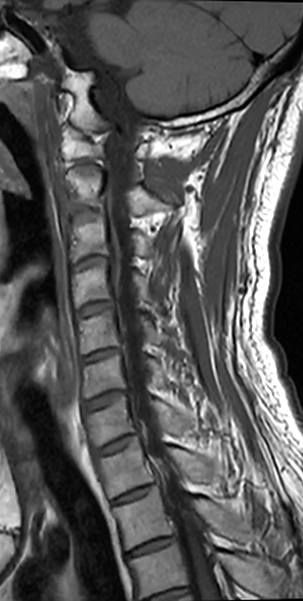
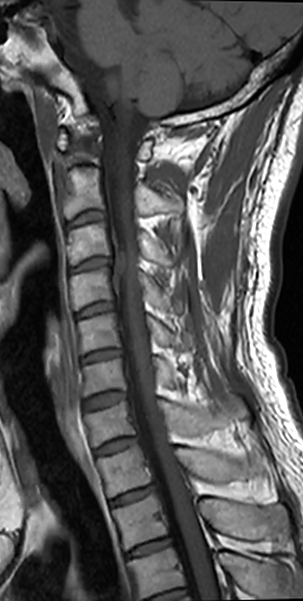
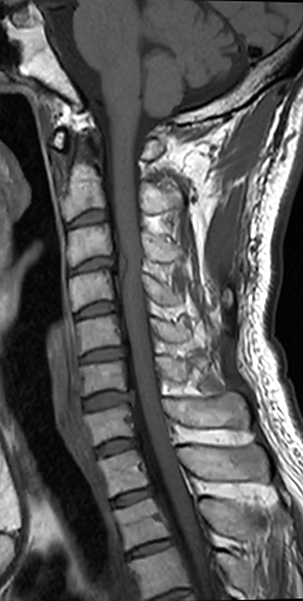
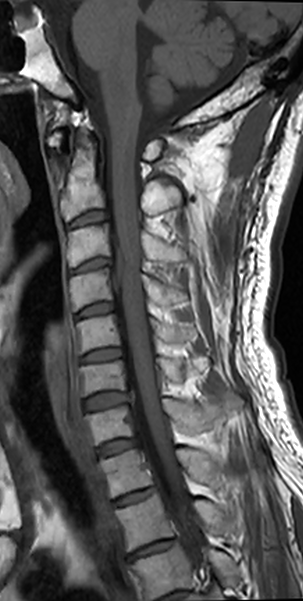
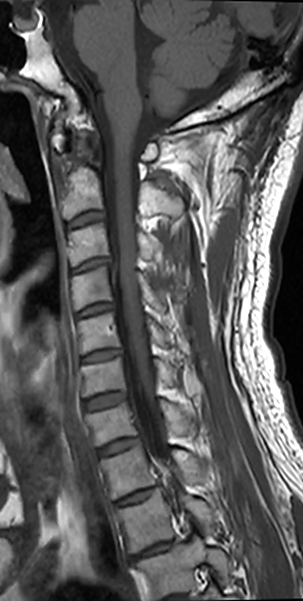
Images 1 to 5: T1-weighted MRI in the sagittal plane.
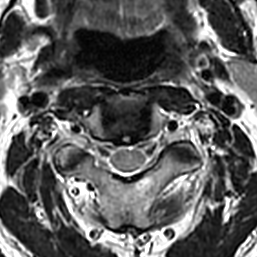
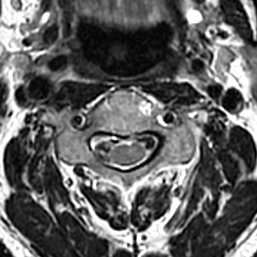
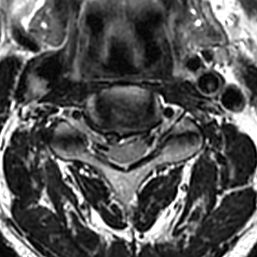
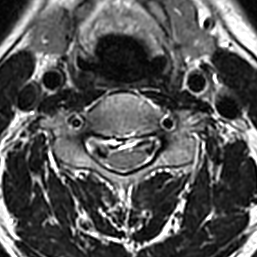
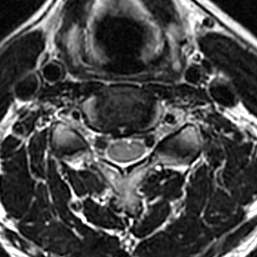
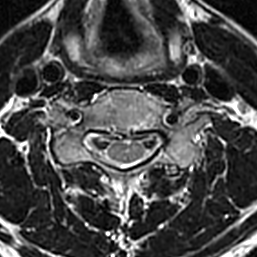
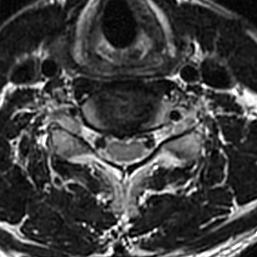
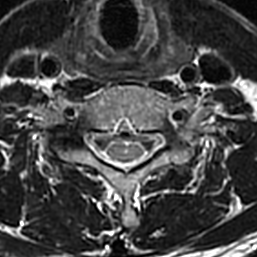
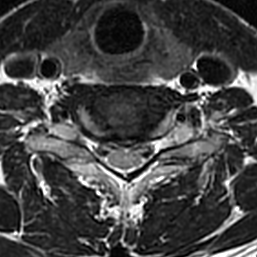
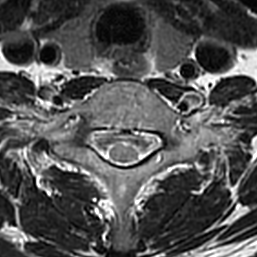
Images 6 to 15: axial T2-weighted MRI.
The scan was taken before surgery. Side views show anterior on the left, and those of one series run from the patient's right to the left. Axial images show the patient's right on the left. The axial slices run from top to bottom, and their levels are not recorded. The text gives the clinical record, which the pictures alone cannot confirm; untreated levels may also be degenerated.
Clinical diagnosis: cervical spondylosis. Surgery treated C3/C4. The patient went on to anterior cervical discectomy and fusion (ACDF) at C3/C4.